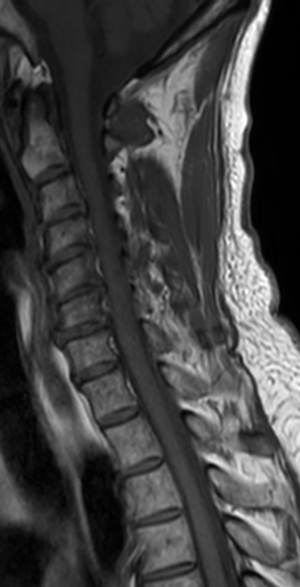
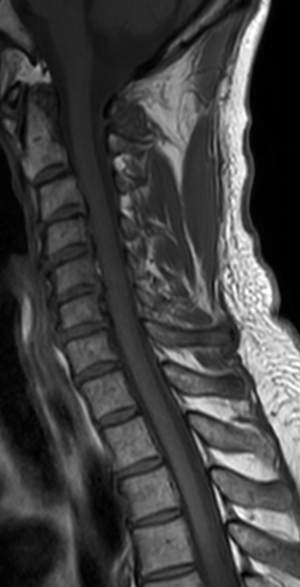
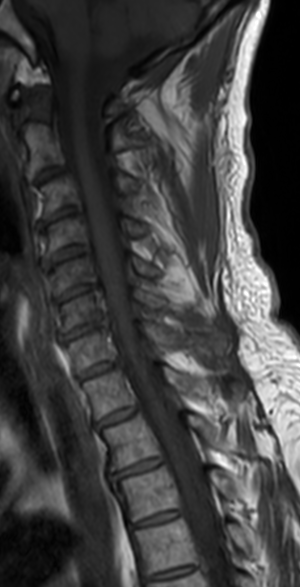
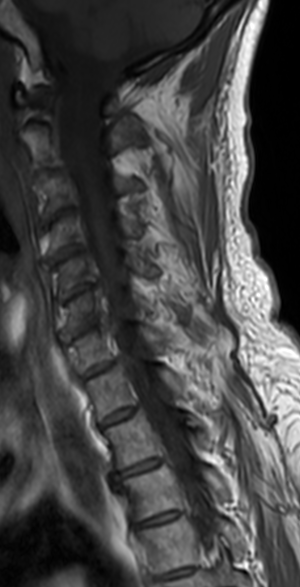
Images 1 to 4: T1-weighted MRI in the sagittal plane.
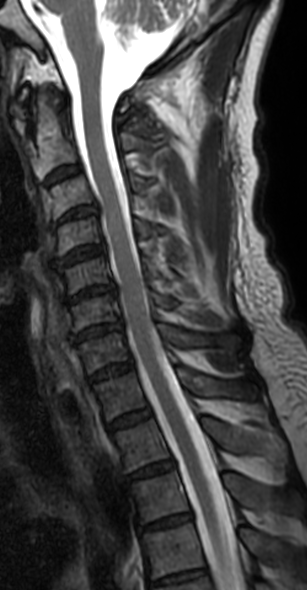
Image 5: sagittal T2-weighted MRI.
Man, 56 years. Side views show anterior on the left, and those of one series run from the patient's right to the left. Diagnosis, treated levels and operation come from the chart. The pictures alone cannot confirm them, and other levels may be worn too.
{"study": "cervical spine", "clinical_diagnosis": "spondylosis of the cervical spine", "levels": ["C5-6", "C6-7"], "operation": "anterior cervical discectomy and fusion (ACDF)"}